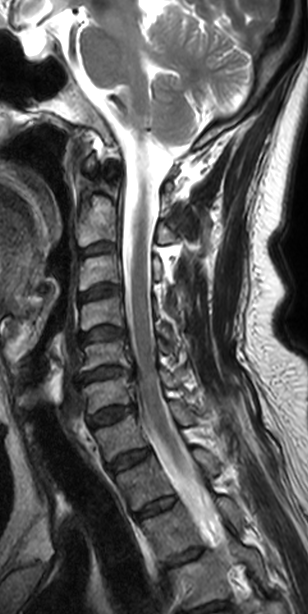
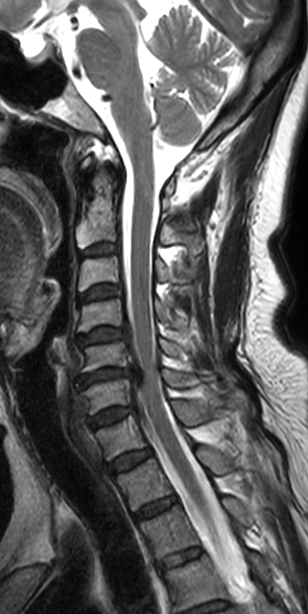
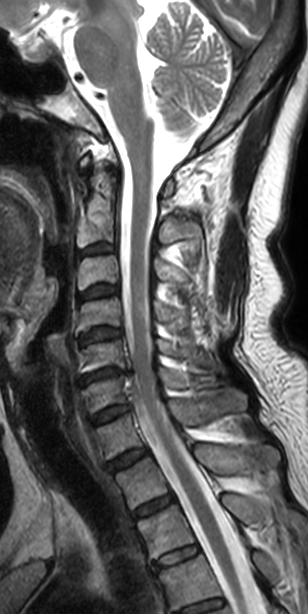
Images 1 to 3: sagittal T2-weighted MRI.
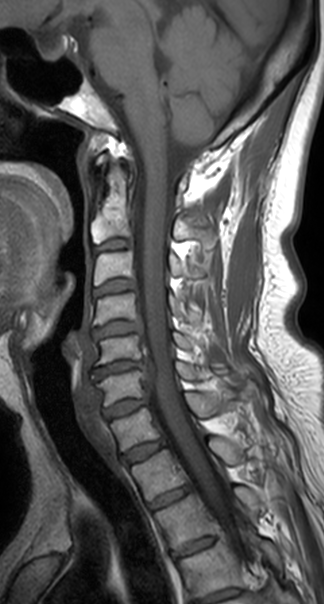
Image 4: sagittal T1-weighted MRI.
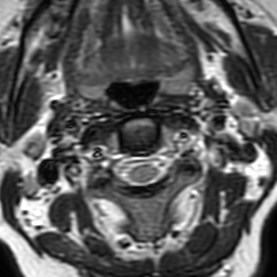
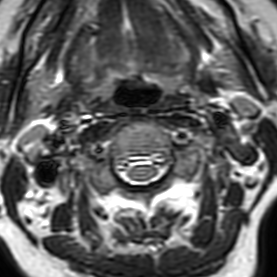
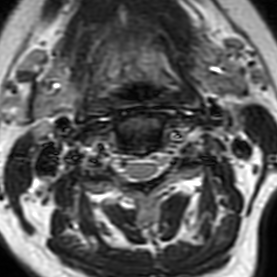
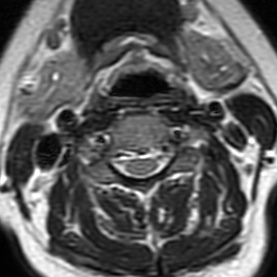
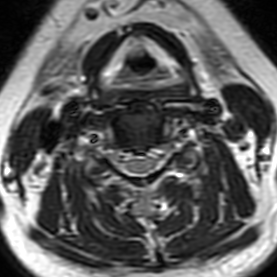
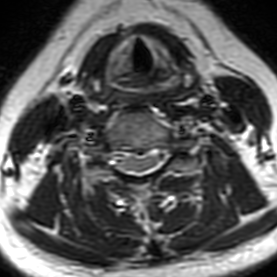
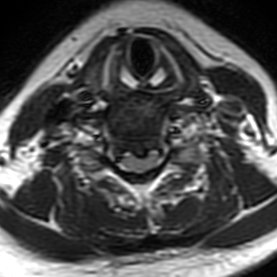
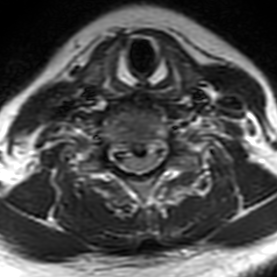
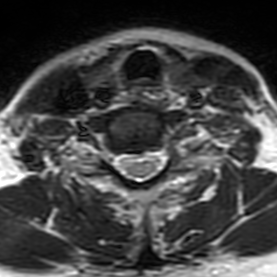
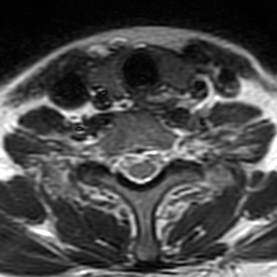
Images 5 to 14: transverse T2 MRI.
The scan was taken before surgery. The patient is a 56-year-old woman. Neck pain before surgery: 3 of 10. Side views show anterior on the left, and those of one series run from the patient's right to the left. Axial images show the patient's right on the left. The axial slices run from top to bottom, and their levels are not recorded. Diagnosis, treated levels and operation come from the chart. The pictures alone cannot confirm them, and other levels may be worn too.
The clinical diagnosis was spondylosis of the cervical spine. One disc level was treated: C5-6. Treatment: anterior cervical discectomy and fusion (ACDF), C5-6.